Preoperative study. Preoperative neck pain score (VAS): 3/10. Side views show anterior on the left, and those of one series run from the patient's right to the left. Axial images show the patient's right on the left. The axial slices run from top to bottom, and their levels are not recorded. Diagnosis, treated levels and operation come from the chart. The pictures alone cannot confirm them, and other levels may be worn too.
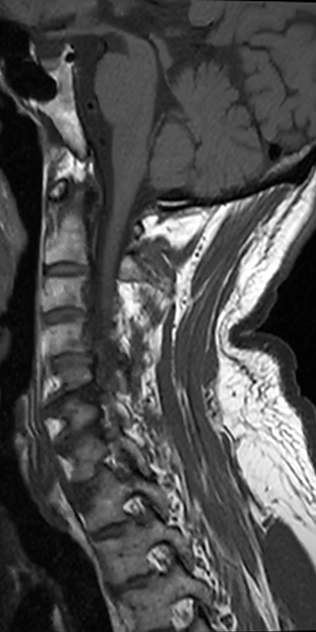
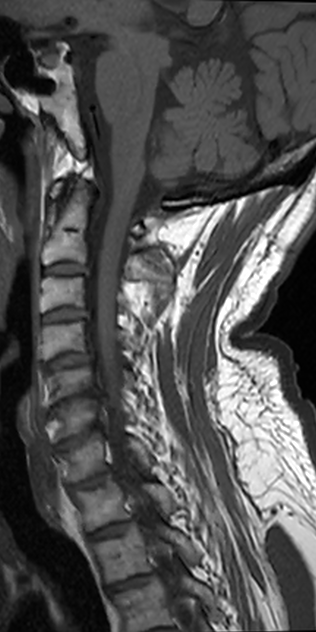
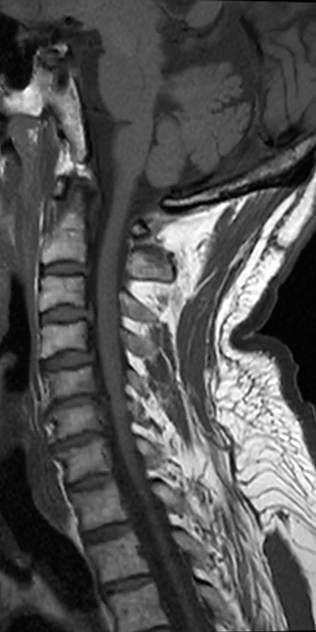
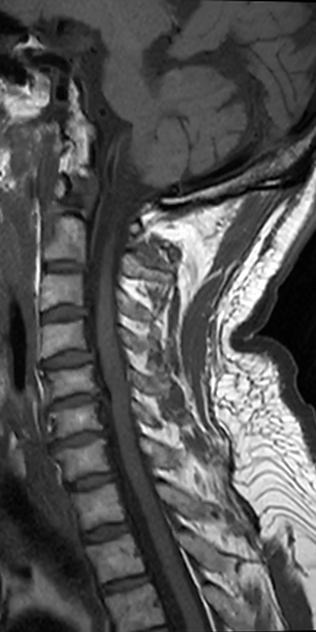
Images 1 to 4: sagittal T1-weighted MRI.
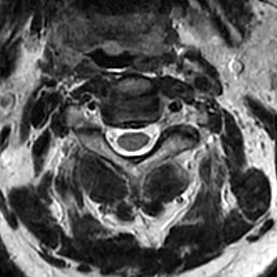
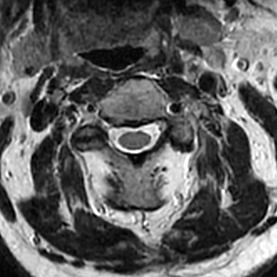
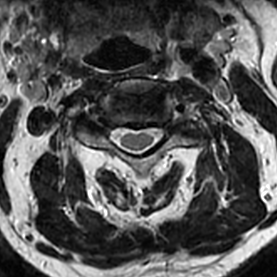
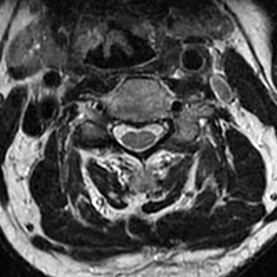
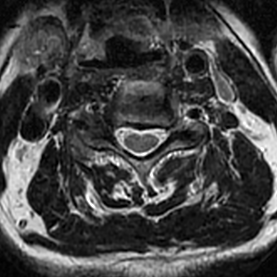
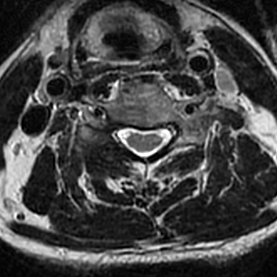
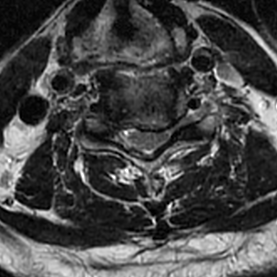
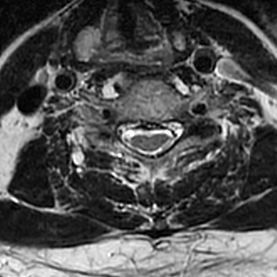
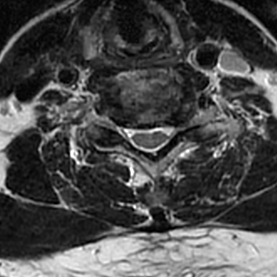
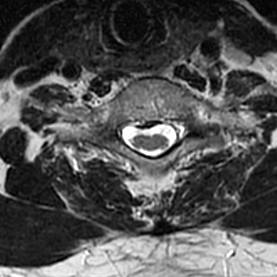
Images 5 to 14: T2-weighted MRI in the axial plane.
The clinical diagnosis was cervical spondylosis. Two disc levels were treated: C5-6 and C6-7. Treatment: anterior cervical discectomy and fusion, C5-6 and C6-7.